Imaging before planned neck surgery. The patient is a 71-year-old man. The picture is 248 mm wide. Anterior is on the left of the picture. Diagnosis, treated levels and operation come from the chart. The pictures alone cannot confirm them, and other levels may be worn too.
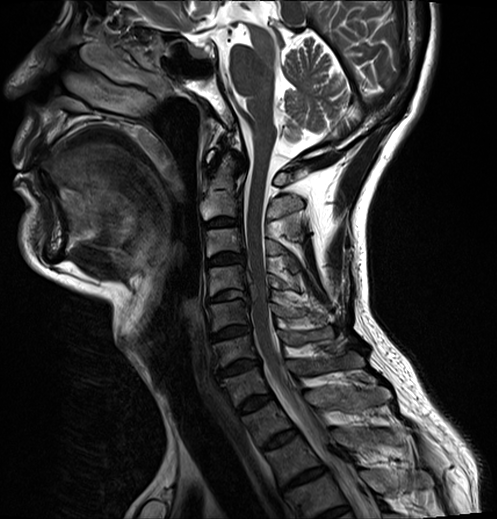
Cervical spine, T2-weighted MRI in the sagittal plane. Clinical diagnosis: spondylosis of the cervical spine. The treated levels are C3-4 and C4-5.